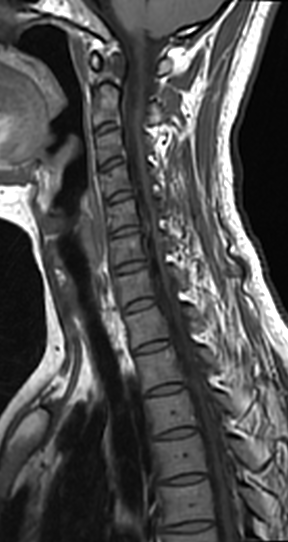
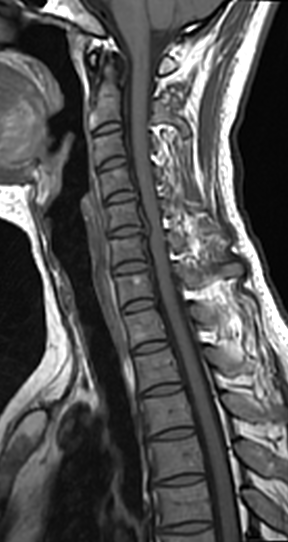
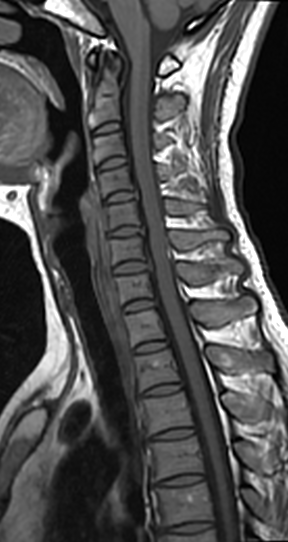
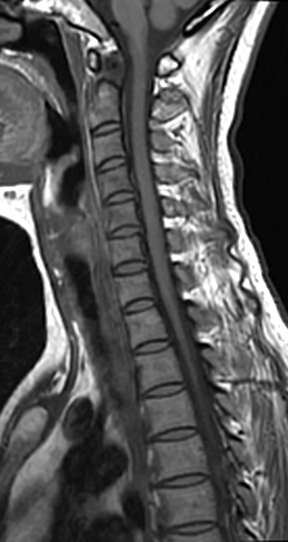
Images 1 to 4: T1-weighted MRI in the sagittal plane.
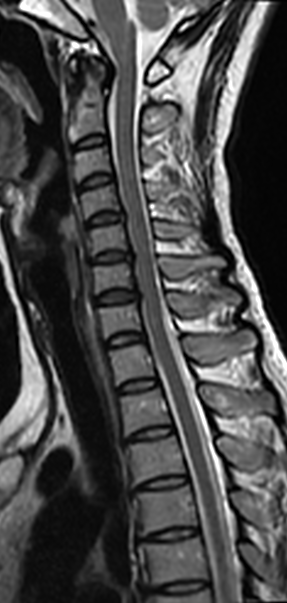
Image 5: T2-weighted MRI in the sagittal plane.
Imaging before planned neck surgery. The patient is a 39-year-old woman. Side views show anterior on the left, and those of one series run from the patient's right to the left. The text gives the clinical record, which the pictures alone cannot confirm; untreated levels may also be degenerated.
- Diagnosis: cervical spondylosis.
- One disc level was treated: C5-6.
- Treatment: anterior cervical discectomy and fusion, C5-6.